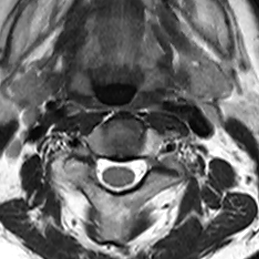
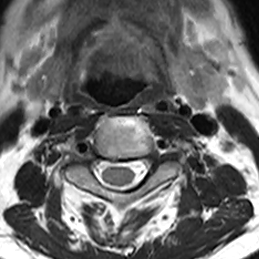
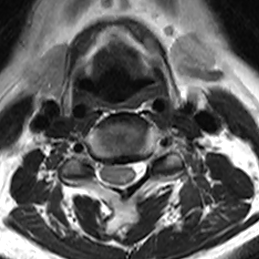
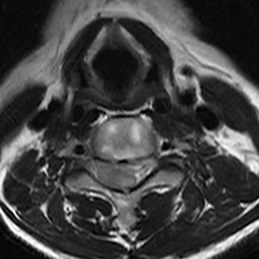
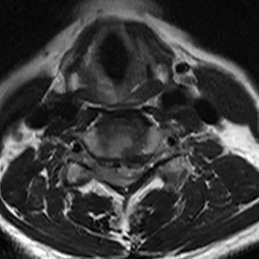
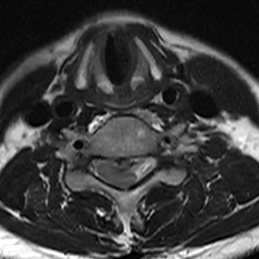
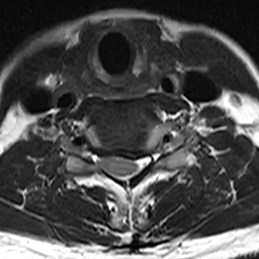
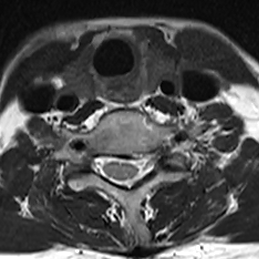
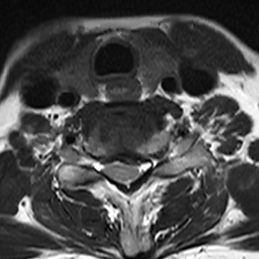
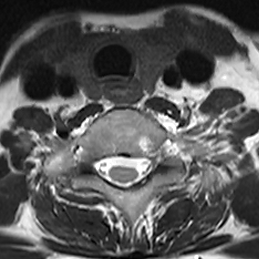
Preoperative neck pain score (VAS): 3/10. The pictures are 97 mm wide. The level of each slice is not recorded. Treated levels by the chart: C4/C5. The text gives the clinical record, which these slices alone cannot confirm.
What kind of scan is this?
Axial T2-weighted MRI of the cervical spine.
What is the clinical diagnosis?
Cervical spondylosis.
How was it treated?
Surgery was anterior discectomy and fusion.